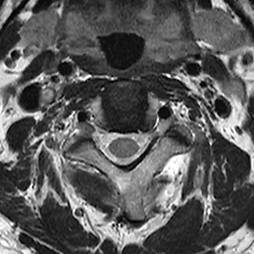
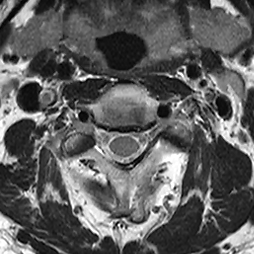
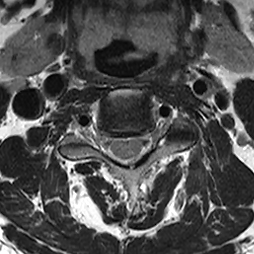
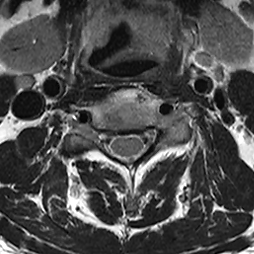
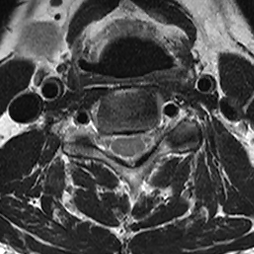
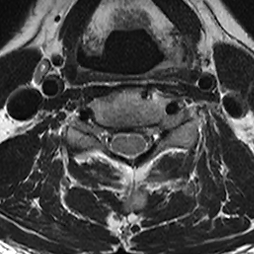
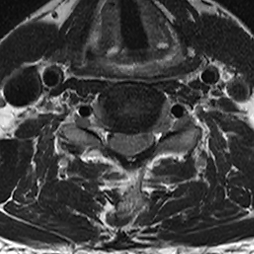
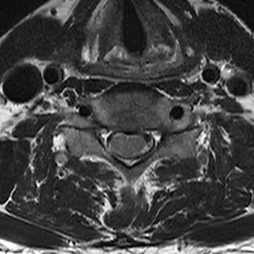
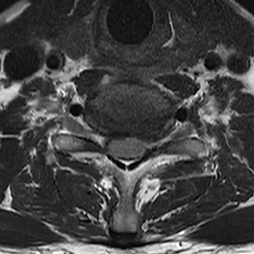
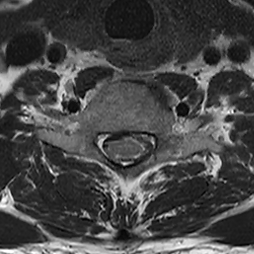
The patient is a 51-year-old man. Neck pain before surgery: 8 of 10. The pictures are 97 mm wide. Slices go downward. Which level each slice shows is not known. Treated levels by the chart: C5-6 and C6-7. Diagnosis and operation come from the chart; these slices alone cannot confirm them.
T2-weighted MRI in the axial plane of the cervical spine. Clinical diagnosis: cervical spondylosis. Surgery was anterior cervical discectomy and fusion.